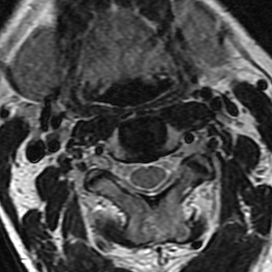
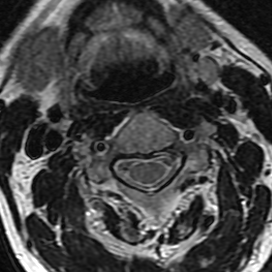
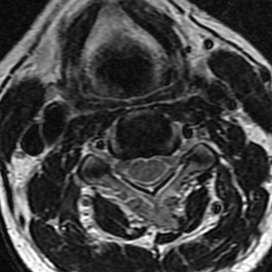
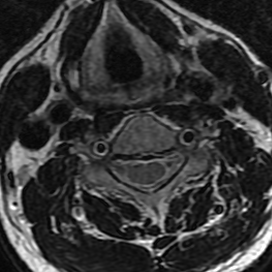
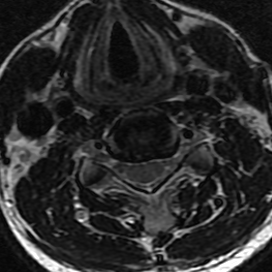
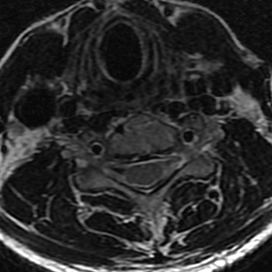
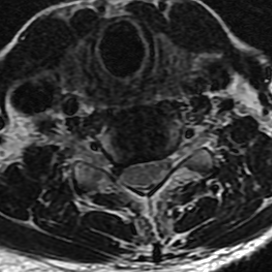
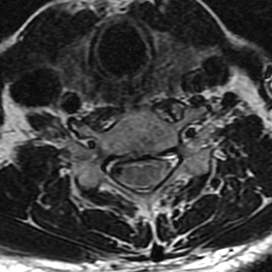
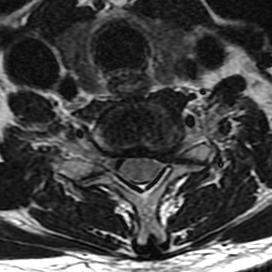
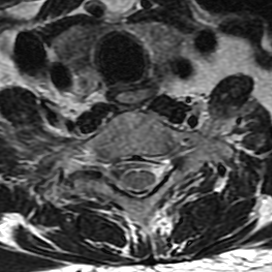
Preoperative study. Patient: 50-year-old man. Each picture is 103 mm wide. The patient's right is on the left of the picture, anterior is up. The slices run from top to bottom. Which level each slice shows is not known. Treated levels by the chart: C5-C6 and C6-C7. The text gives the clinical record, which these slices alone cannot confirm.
Cervical spine, axial T2-weighted MRI. The patient has symptomatic cervical spondylosis. Surgery was anterior discectomy and fusion.